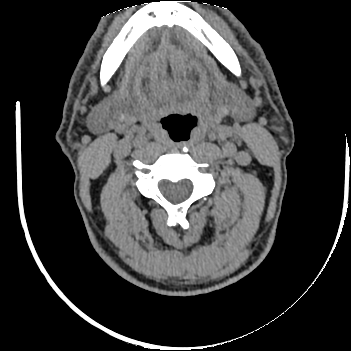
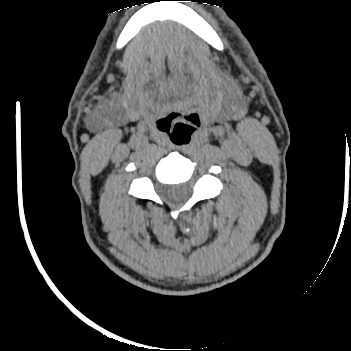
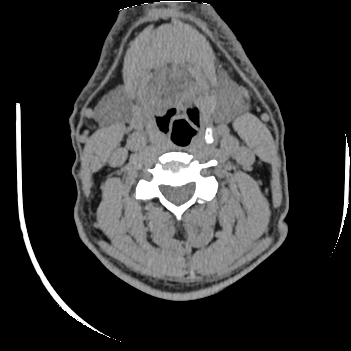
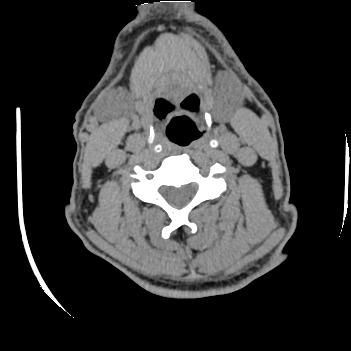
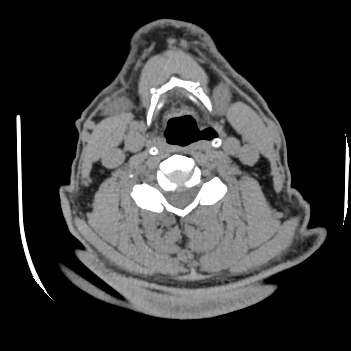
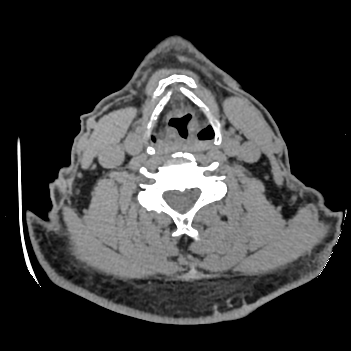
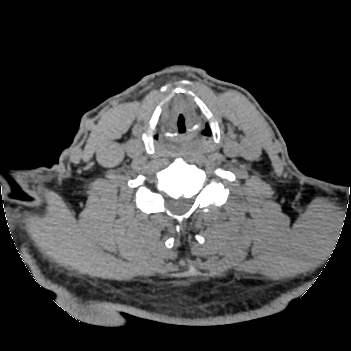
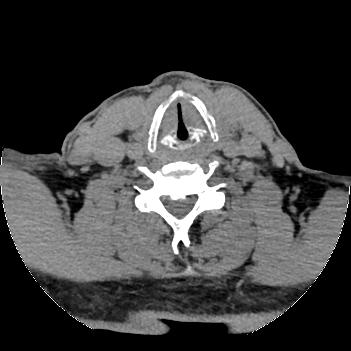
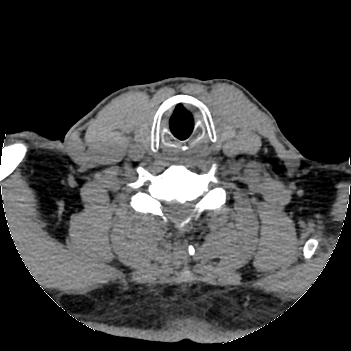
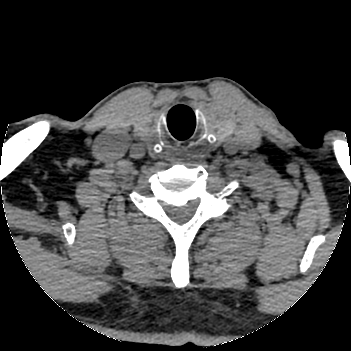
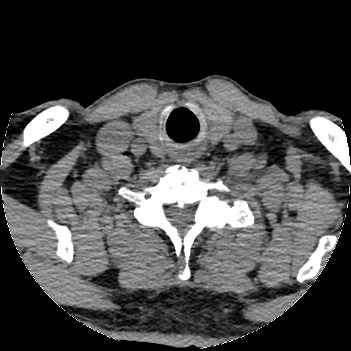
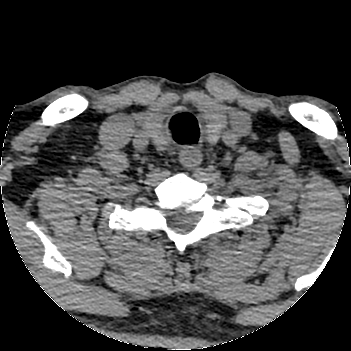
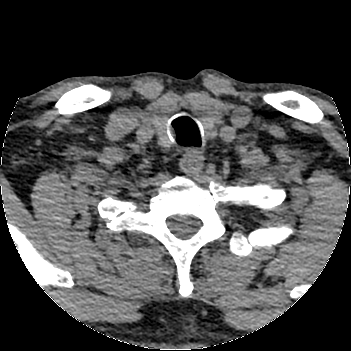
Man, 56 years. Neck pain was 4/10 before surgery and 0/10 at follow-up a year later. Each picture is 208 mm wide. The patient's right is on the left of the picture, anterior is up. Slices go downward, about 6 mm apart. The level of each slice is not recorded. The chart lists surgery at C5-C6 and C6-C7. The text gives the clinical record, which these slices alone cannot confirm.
{"study": "transverse CT", "clinical_diagnosis": "spondylosis of the cervical spine", "operation": "ACDF"}